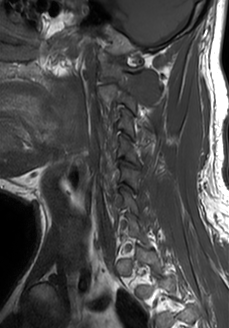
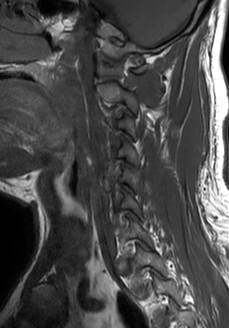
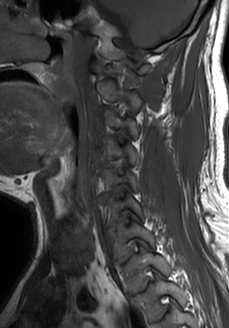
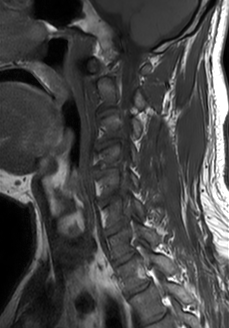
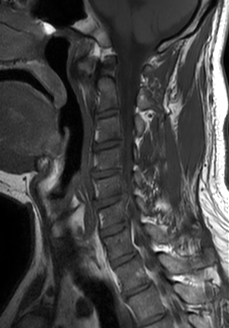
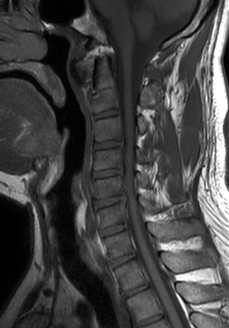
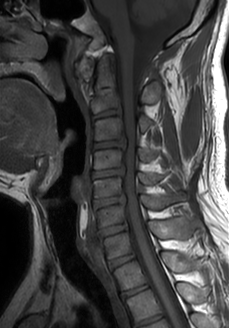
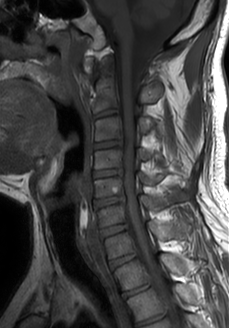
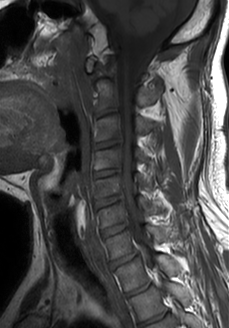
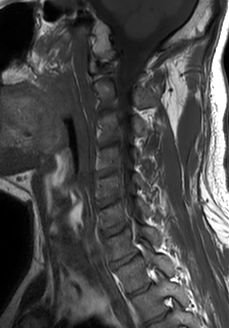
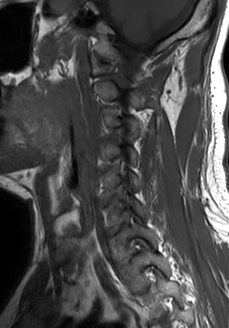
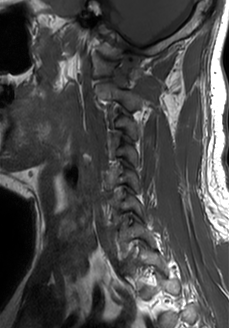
Images 1 to 12: sagittal T1 MRI.
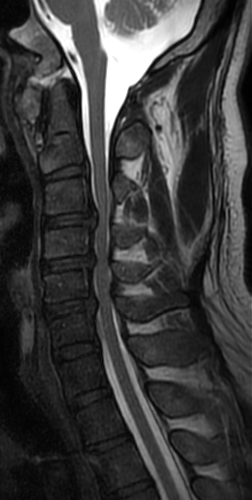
Image 13: T2-weighted MRI in the sagittal plane.
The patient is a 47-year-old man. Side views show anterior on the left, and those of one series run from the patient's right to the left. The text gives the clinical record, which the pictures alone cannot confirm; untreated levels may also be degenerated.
- Diagnosis: symptomatic cervical spondylosis.
- Surgery treated C3-C4, C4-C5 and C5-C6.
- The patient went on to ACDF at C3-C4, C4-C5 and C5-C6.